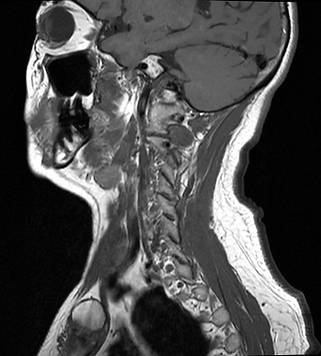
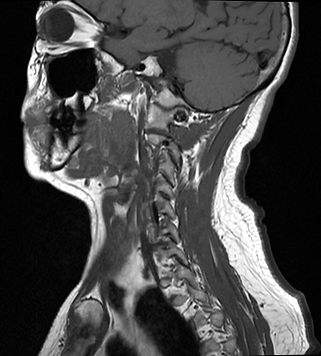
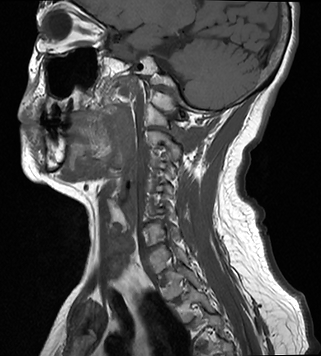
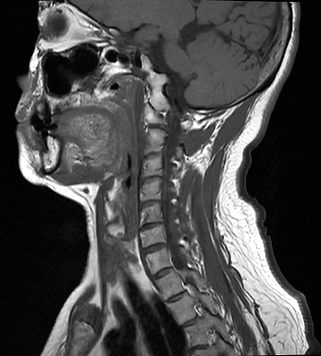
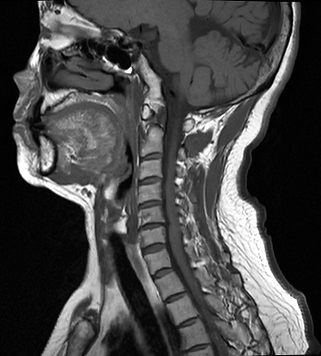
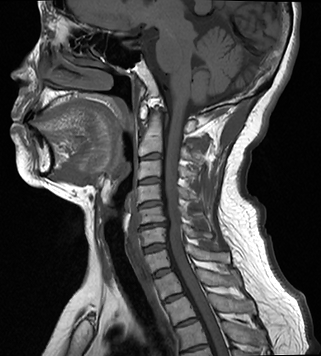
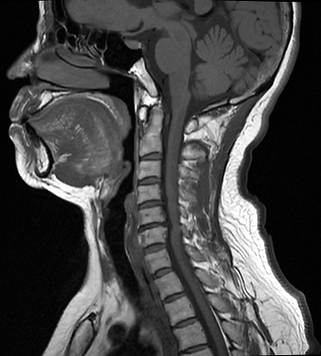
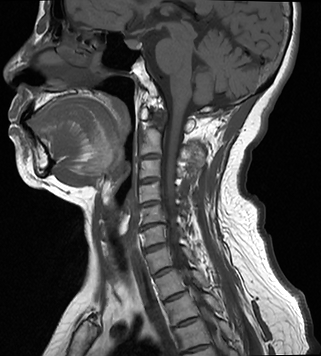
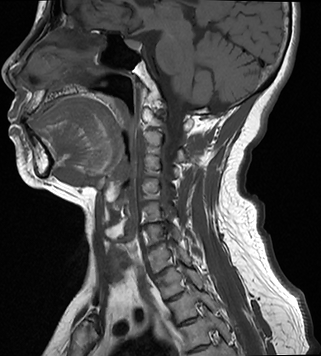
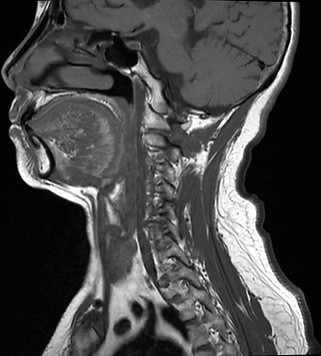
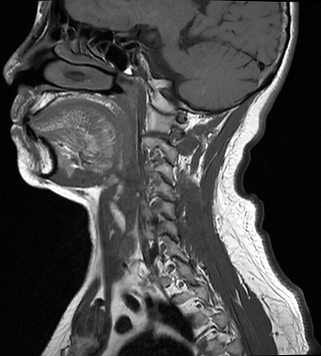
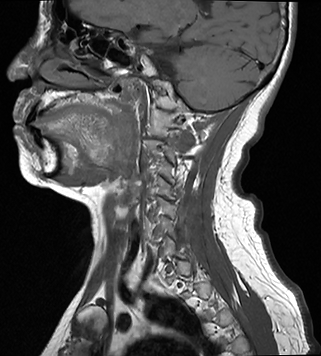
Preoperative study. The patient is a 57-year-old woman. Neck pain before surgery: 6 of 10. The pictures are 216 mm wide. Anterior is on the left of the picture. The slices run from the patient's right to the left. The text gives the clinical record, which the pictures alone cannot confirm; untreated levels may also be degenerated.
Cervical spine, T1-weighted MRI in the sagittal plane. The patient has spondylosis of the cervical spine. The treated levels are C4/C5 and C5/C6. Surgery was anterior cervical discectomy and fusion (ACDF) at C4/C5 and C5/C6.